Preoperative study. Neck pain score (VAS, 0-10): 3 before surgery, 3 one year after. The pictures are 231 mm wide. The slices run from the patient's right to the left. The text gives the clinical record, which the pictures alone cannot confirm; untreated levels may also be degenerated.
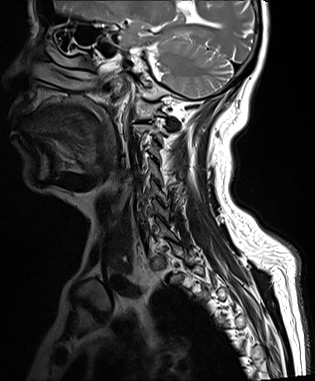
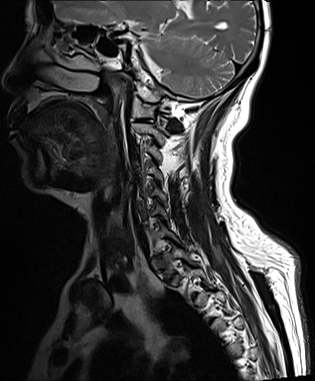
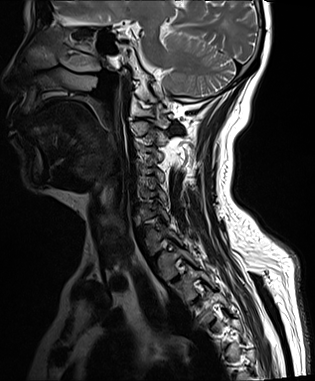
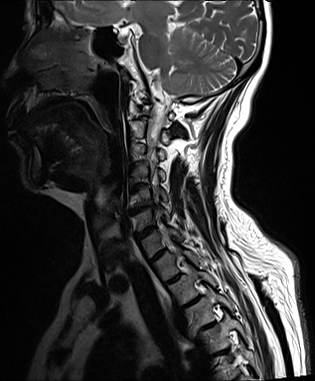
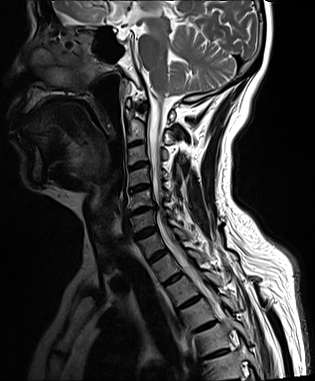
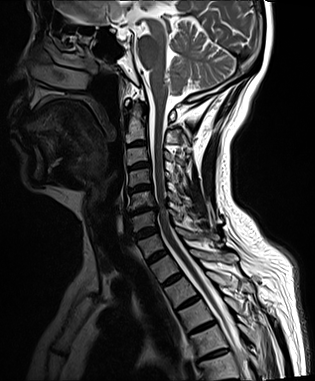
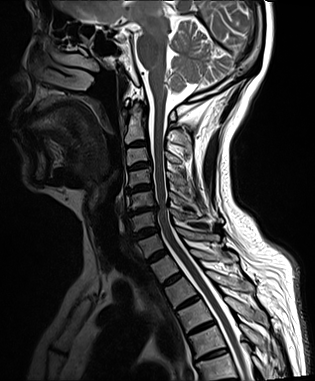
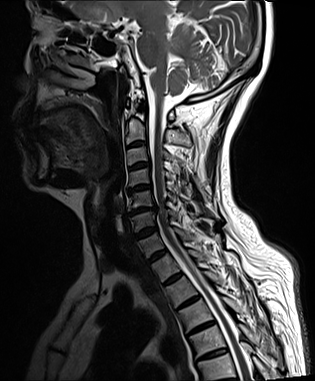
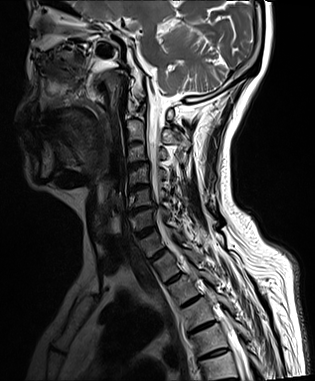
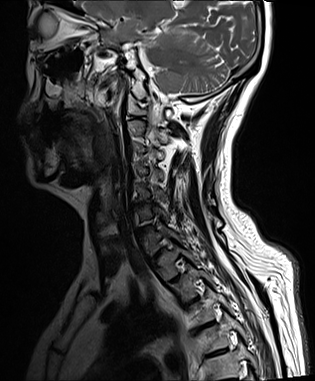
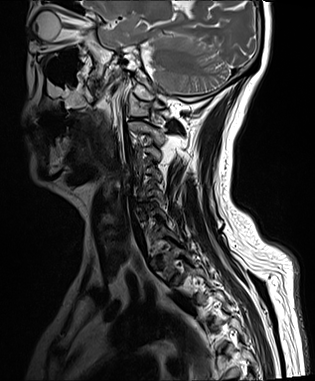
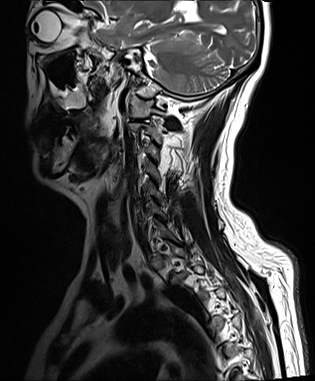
Cervical spine, sagittal T2 MRI. Diagnosis: cervical spondylosis. One disc level was treated: C5/C6. Surgery was anterior cervical discectomy and fusion at C5/C6.